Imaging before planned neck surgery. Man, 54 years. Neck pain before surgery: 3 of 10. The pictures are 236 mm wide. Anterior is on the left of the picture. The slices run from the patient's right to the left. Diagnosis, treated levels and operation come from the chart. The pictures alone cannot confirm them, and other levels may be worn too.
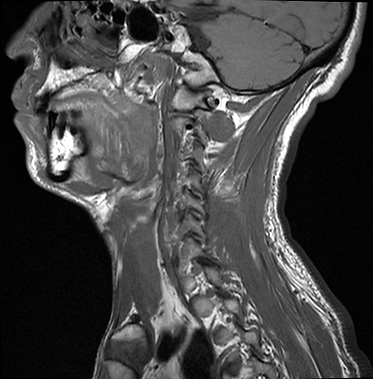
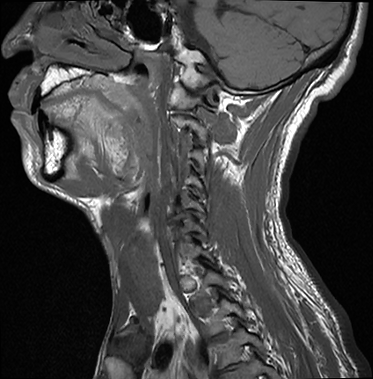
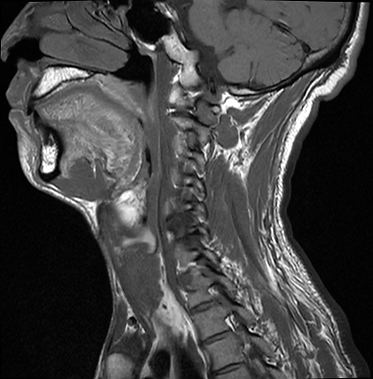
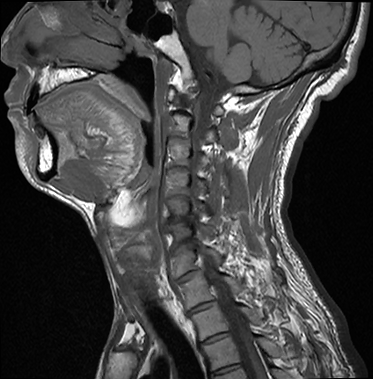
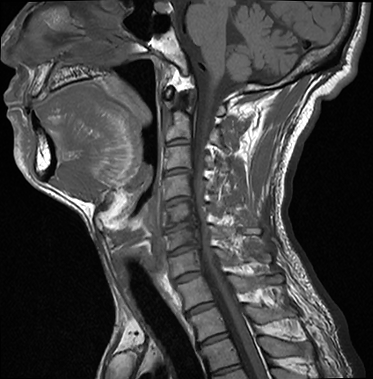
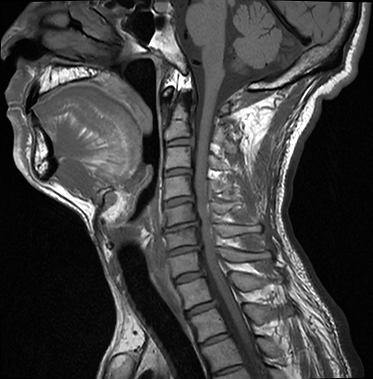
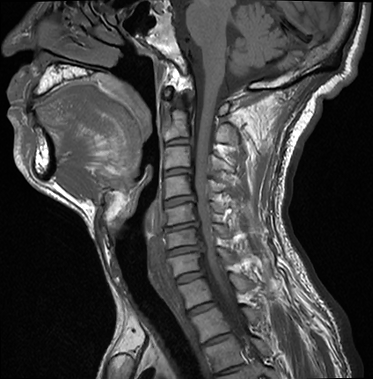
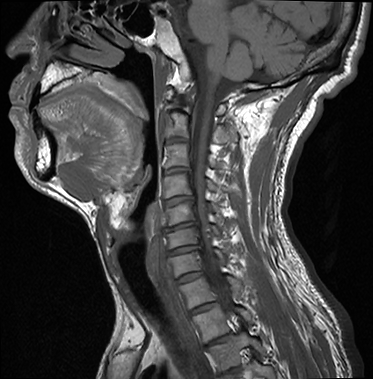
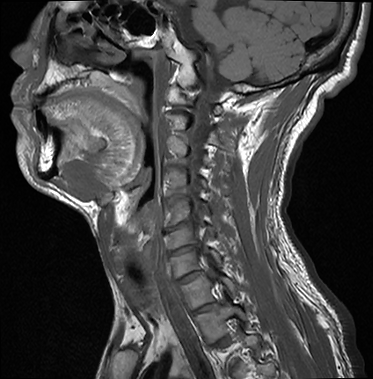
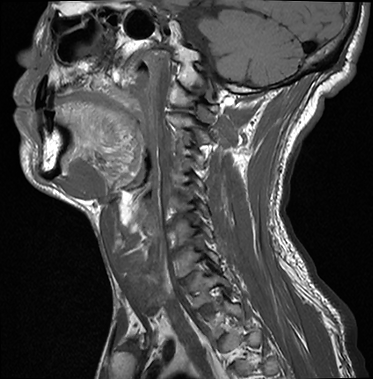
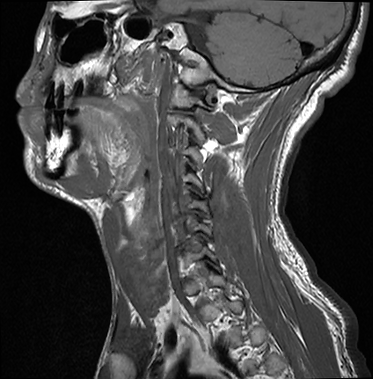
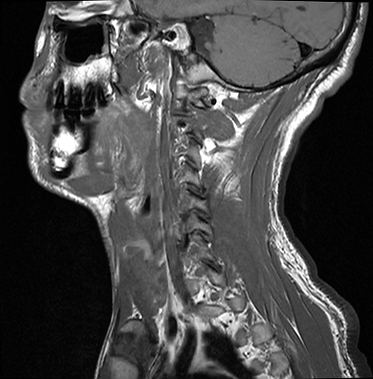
This is a sagittal T1-weighted MRI of the neck. The patient has cervical spondylosis. The levels chosen for surgery are C4-5, C5-6 and C6-7.